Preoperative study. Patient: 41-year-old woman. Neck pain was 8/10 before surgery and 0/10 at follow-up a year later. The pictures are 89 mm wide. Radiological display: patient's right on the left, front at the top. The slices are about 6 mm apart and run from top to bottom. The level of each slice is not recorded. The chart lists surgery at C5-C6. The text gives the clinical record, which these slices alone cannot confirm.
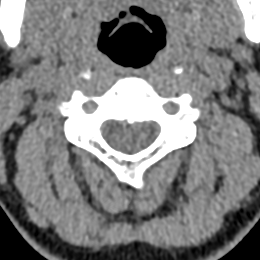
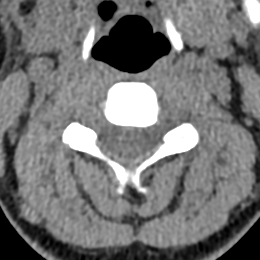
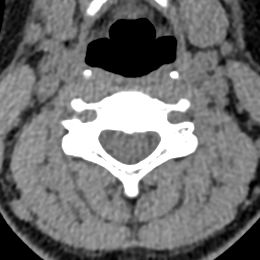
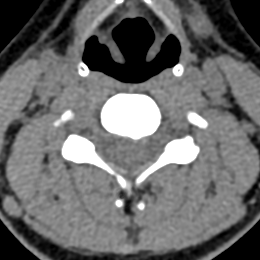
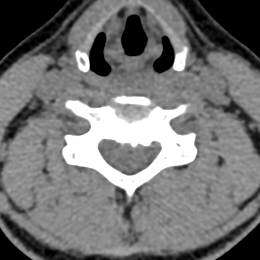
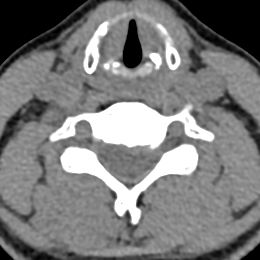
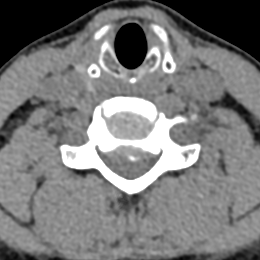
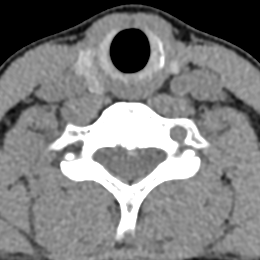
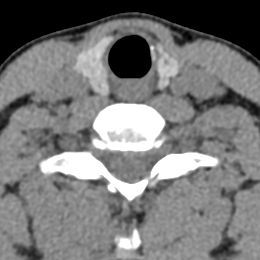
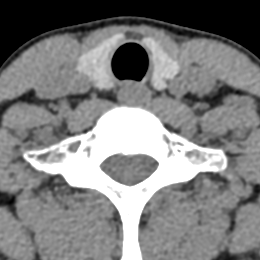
Transverse CT of the cervical spine. Clinical diagnosis: spondylosis of the cervical spine.